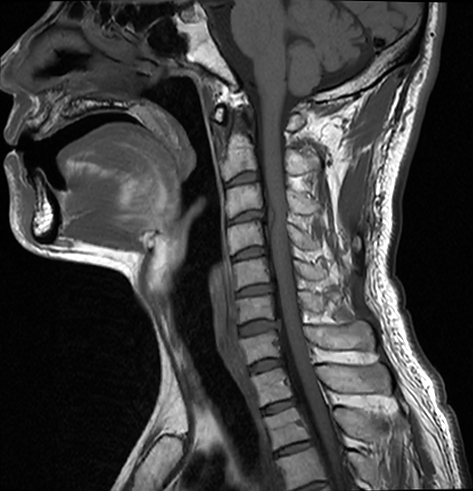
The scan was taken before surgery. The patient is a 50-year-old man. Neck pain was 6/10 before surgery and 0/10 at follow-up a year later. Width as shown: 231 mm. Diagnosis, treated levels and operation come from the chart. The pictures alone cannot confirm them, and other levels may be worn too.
Cervical spine, sagittal T1 MRI. The clinical diagnosis was spondylosis of the cervical spine. The treated level is C3/C4. Treatment: anterior cervical discectomy and fusion (ACDF), C3/C4.